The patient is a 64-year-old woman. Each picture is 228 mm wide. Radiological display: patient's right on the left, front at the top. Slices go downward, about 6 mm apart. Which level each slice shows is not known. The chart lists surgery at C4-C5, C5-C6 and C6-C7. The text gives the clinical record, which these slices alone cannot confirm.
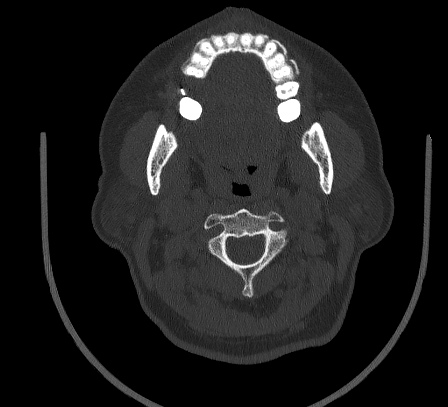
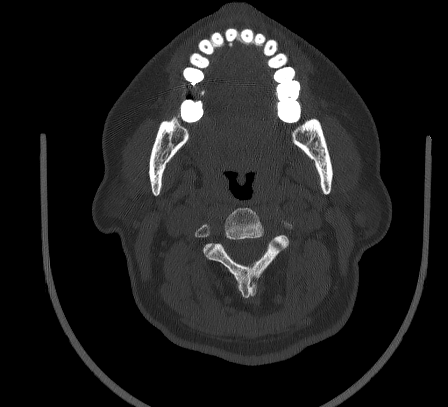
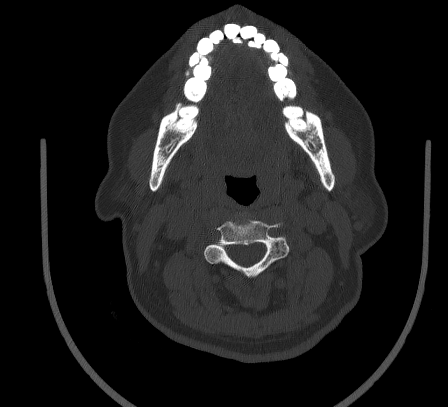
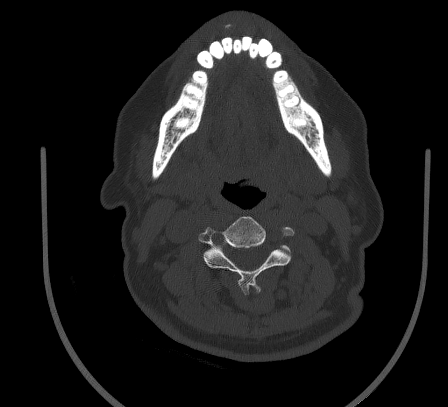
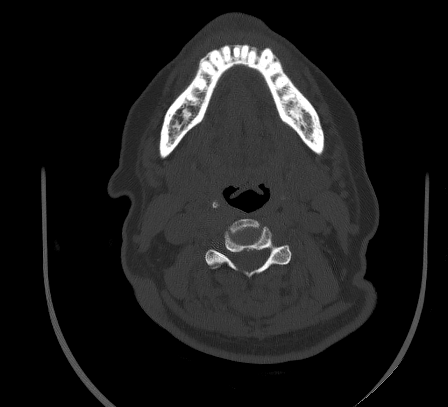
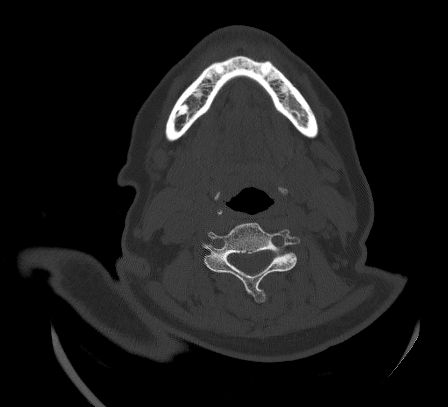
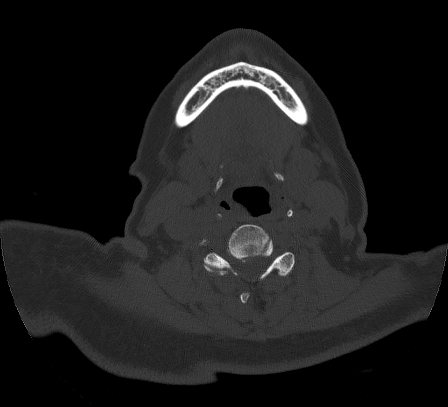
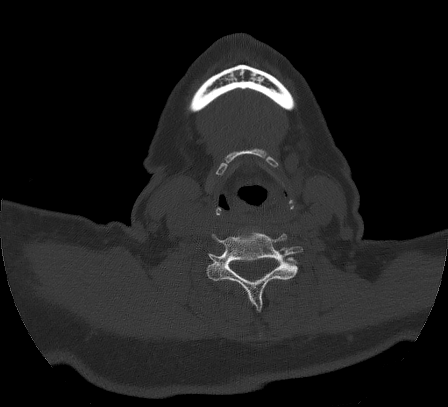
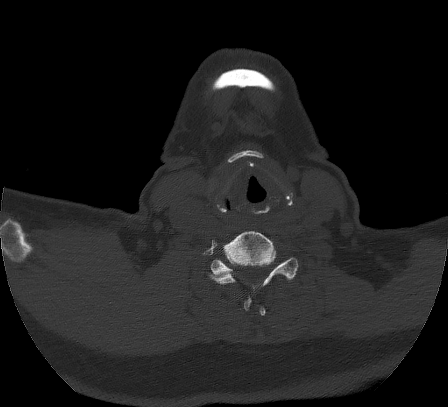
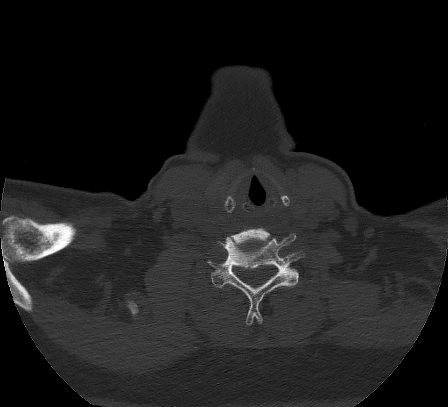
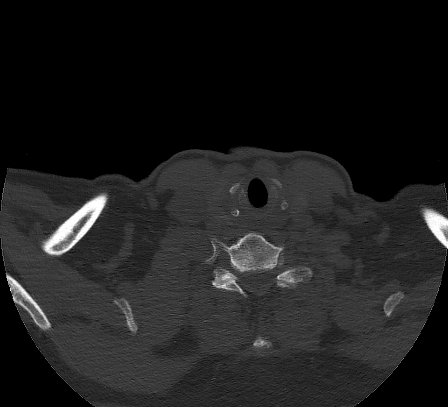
This is a transverse CT of the neck. Diagnosis: symptomatic cervical spondylosis.